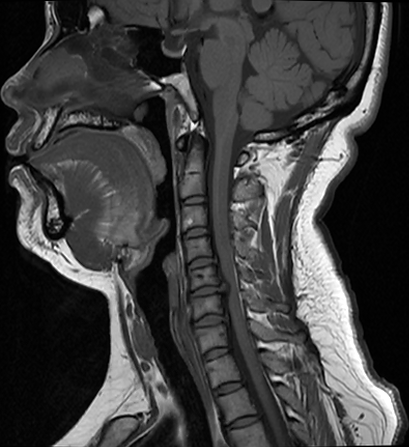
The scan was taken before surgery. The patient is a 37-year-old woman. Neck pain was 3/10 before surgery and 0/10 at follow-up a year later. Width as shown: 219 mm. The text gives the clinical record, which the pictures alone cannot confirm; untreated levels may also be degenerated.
Cervical spine, T1-weighted MRI in the sagittal plane. The clinical diagnosis was symptomatic cervical spondylosis. The level chosen for surgery is C5-6. Surgery was anterior discectomy and fusion at C5-6.